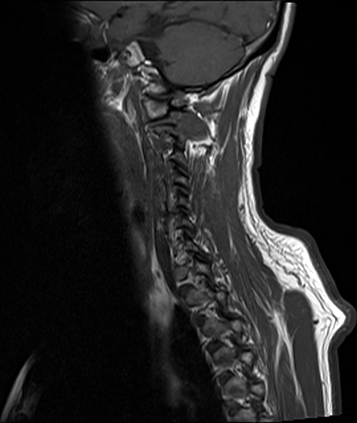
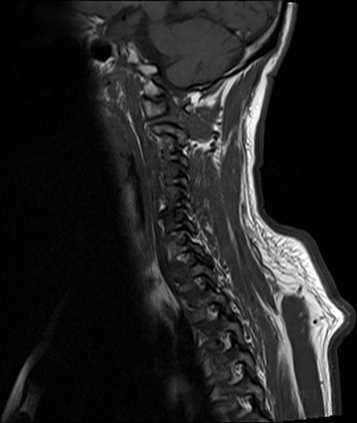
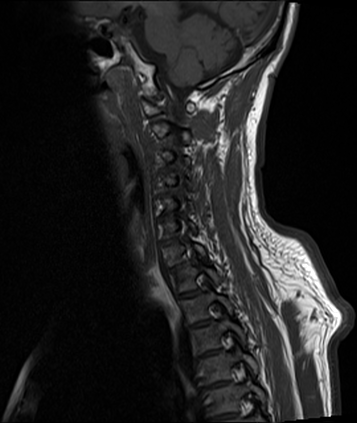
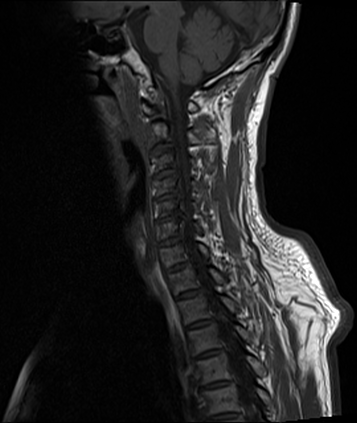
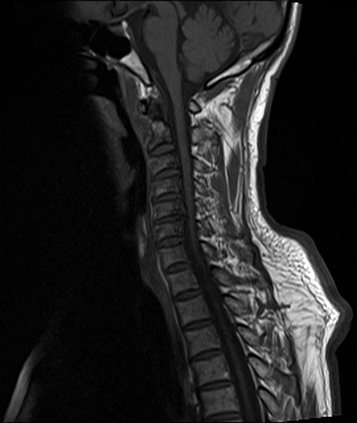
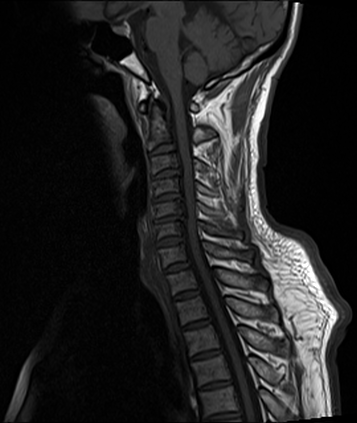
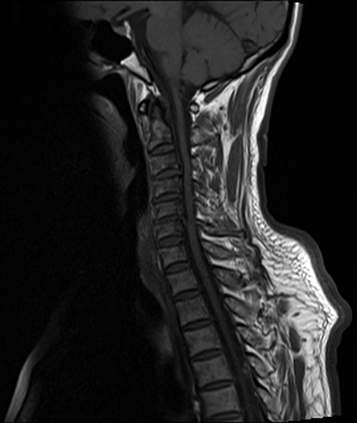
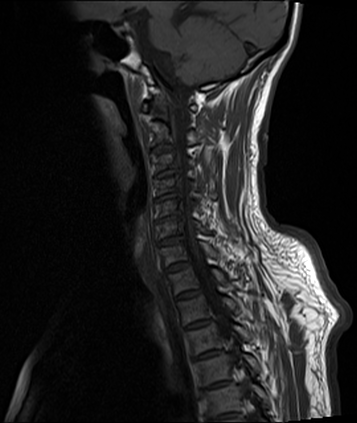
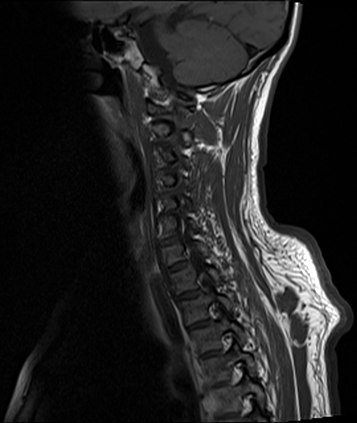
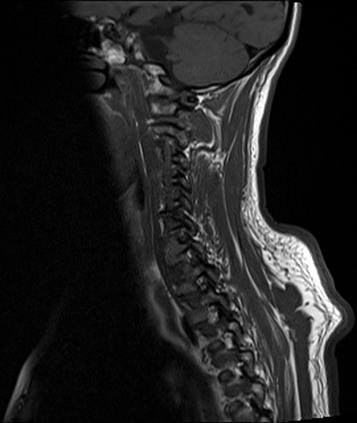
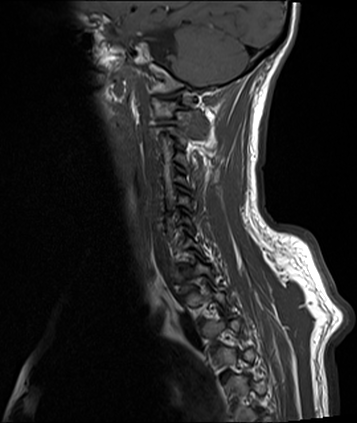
Images 1 to 11: sagittal T1 MRI.
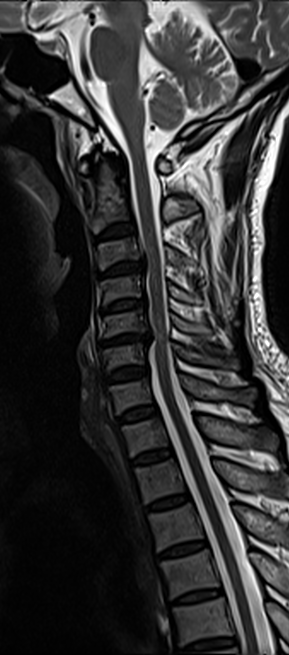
Image 12: T2-weighted MRI in the sagittal plane.
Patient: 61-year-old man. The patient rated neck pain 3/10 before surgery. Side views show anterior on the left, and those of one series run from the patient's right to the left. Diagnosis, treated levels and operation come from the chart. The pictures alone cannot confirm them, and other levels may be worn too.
{"study": "cervical spine", "clinical_diagnosis": "cervical spondylosis", "levels": ["C3-4", "C4-5", "C5-6"], "operation": "anterior discectomy and fusion"}